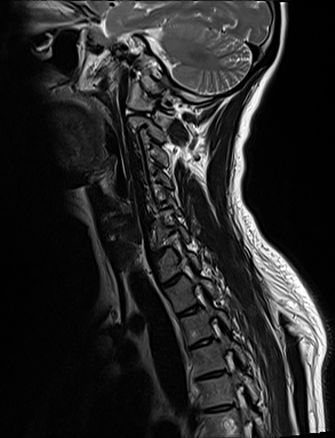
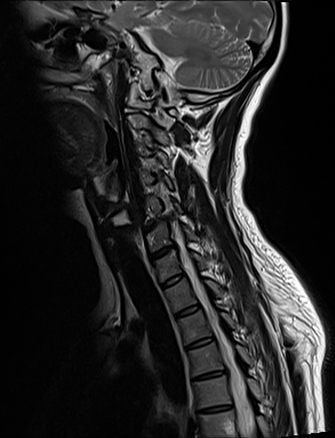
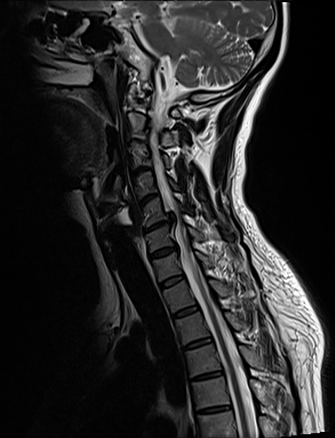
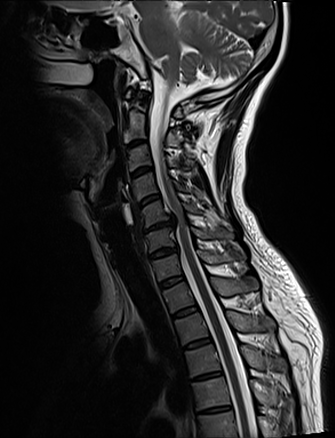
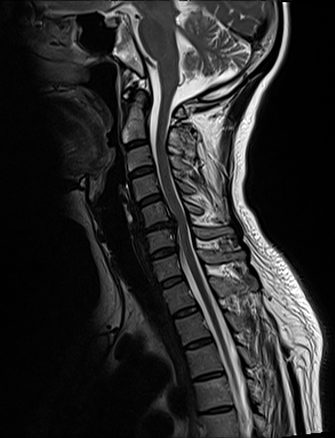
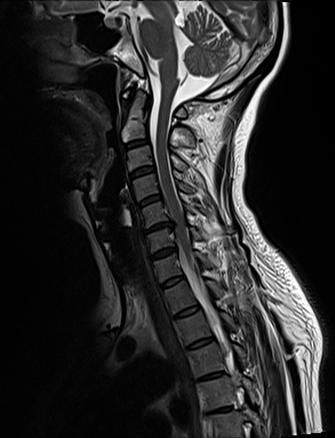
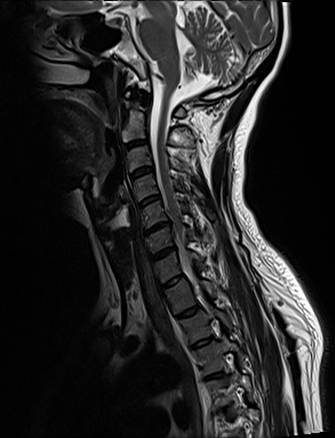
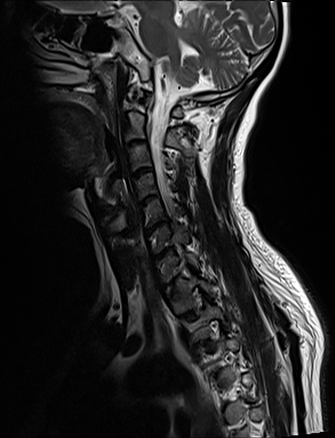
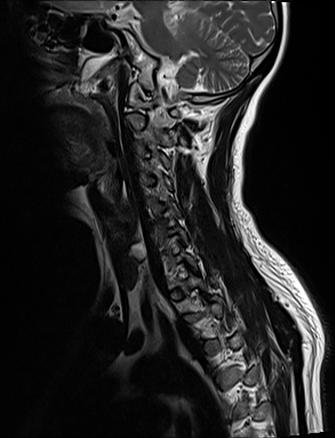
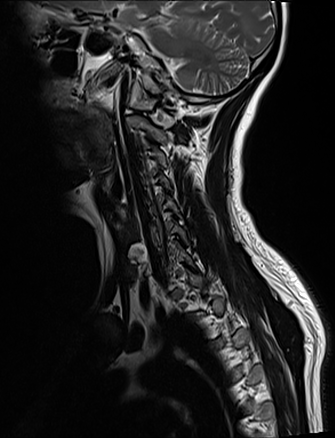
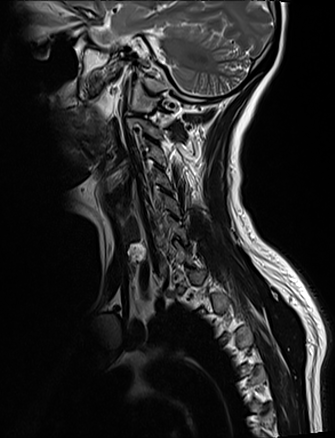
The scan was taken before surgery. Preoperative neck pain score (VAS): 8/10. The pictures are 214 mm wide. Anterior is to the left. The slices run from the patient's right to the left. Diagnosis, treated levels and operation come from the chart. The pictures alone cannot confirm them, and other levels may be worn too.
Study: This is a T2-weighted MRI in the sagittal plane of the neck.
The patient has spondylosis of the cervical spine. The treated level is C5-6.